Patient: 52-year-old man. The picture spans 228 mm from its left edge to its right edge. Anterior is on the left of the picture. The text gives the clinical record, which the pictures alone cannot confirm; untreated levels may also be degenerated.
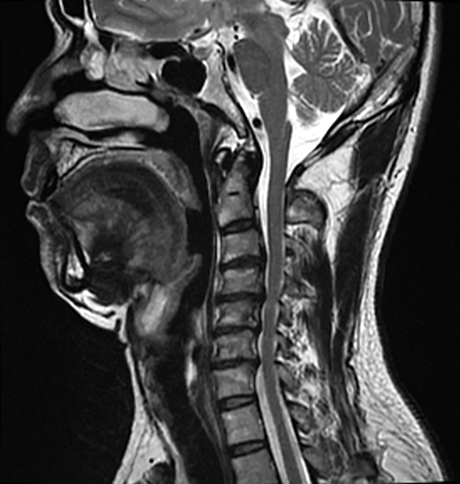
Study: Cervical spine, sagittal T2 MRI.
Diagnosis: symptomatic cervical spondylosis. The level chosen for surgery is C4/C5. Surgery was anterior cervical discectomy and fusion (ACDF) at C4/C5.